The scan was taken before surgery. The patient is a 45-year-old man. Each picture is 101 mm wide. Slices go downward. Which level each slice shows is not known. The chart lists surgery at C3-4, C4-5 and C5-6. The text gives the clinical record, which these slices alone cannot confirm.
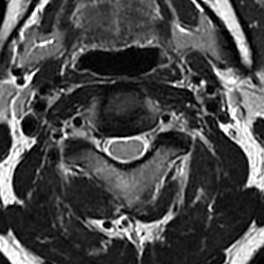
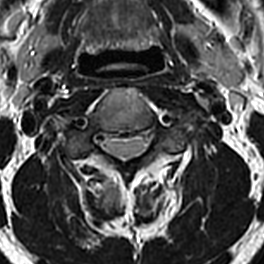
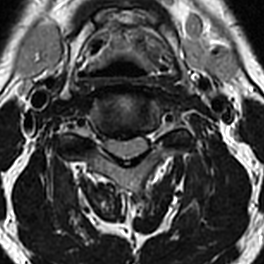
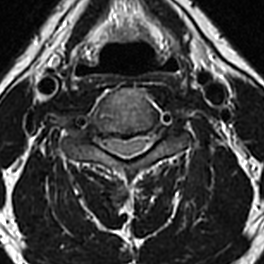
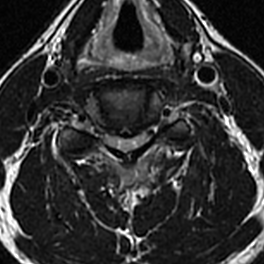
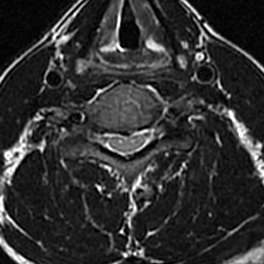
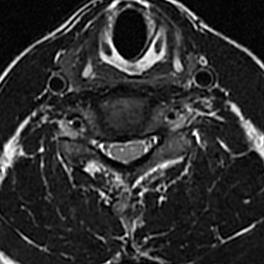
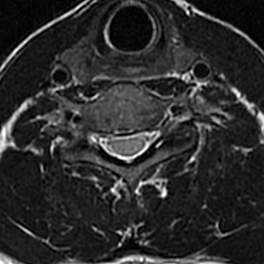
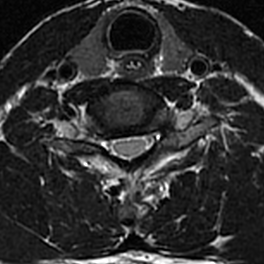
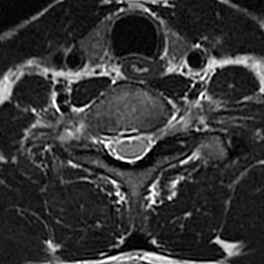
Axial T2-weighted MRI of the cervical spine. Diagnosis: cervical spondylosis. The patient went on to anterior cervical discectomy and fusion.